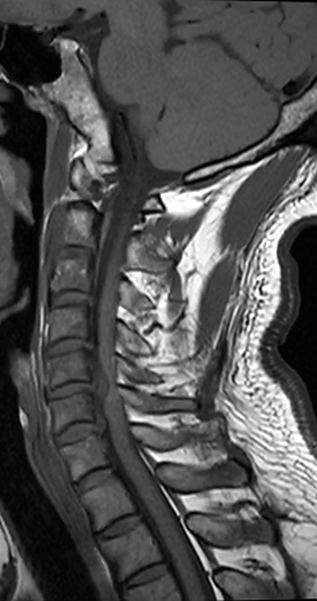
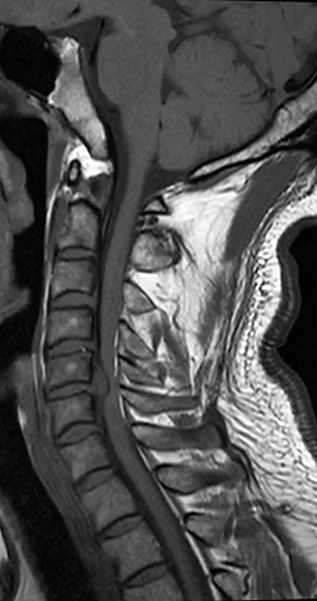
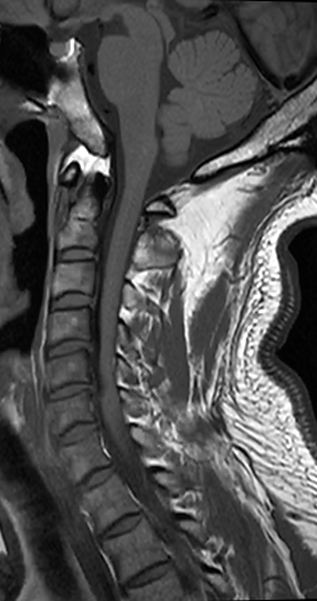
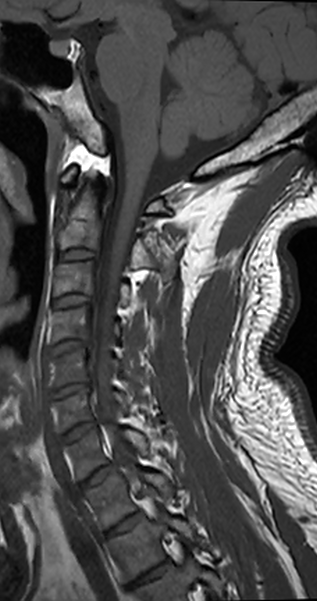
Images 1 to 4: sagittal T1-weighted MRI.
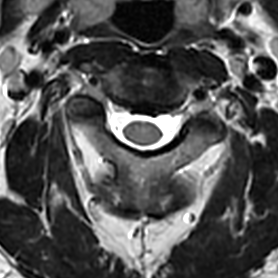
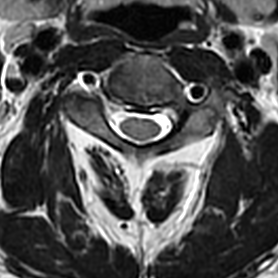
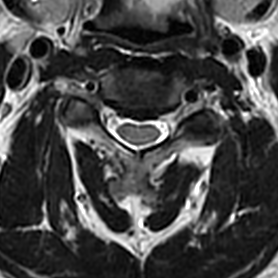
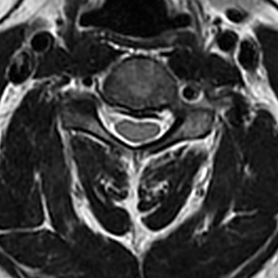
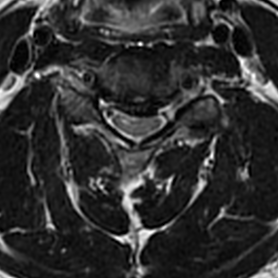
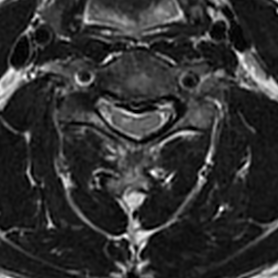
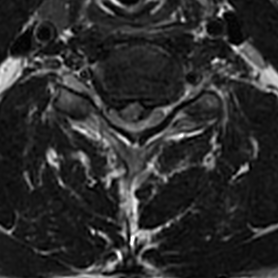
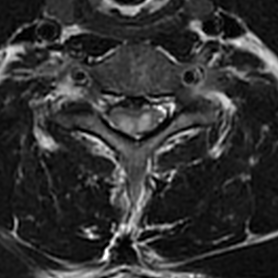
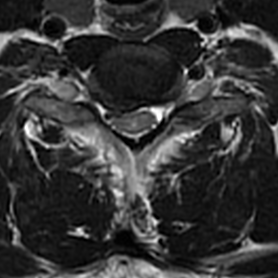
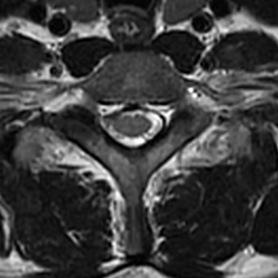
Images 5 to 14: T2-weighted MRI in the axial plane.
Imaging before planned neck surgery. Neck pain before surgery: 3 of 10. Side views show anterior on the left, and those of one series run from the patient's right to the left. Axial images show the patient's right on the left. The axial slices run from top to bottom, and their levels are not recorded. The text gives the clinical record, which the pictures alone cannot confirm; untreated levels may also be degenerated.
The clinical diagnosis was symptomatic cervical spondylosis. Two disc levels were treated: C5-C6 and C6-C7. The patient went on to anterior discectomy and fusion at C5-C6 and C6-C7.